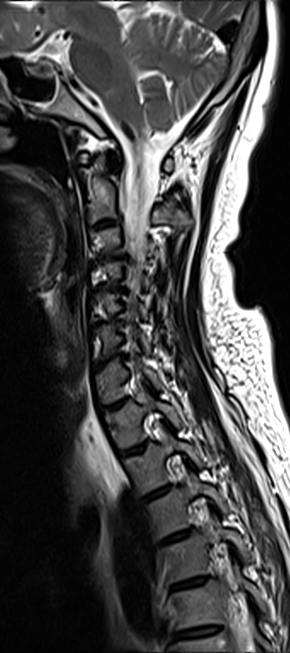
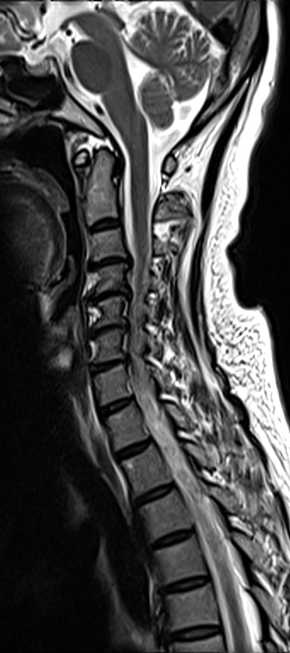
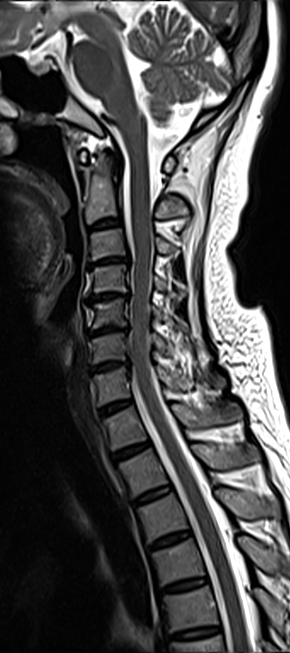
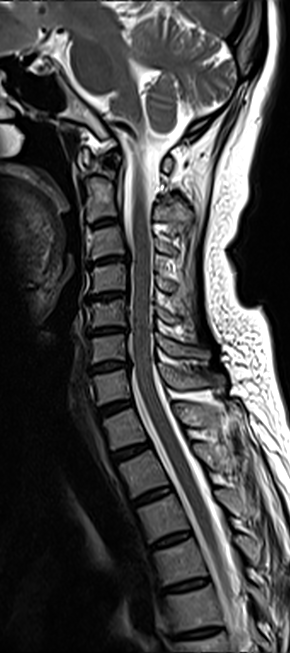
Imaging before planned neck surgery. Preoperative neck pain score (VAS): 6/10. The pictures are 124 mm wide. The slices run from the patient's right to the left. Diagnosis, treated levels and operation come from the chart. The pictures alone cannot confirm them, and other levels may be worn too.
Study: T2-weighted MRI in the sagittal plane of the cervical spine.
The patient has cervical spondylosis. Two disc levels were treated: C4-5 and C5-6.